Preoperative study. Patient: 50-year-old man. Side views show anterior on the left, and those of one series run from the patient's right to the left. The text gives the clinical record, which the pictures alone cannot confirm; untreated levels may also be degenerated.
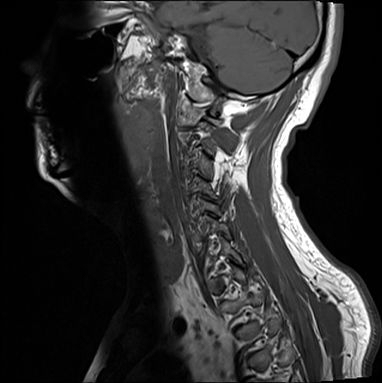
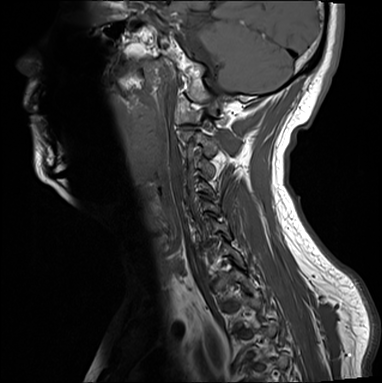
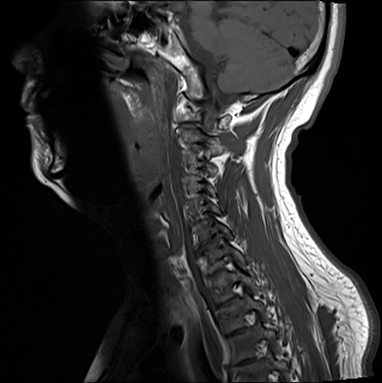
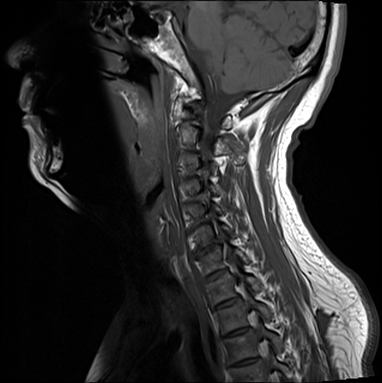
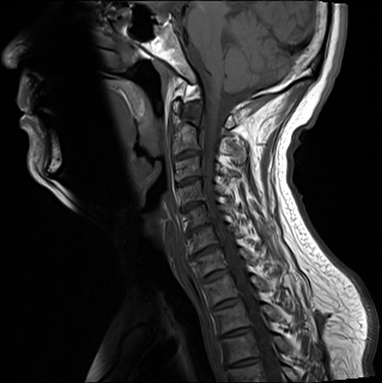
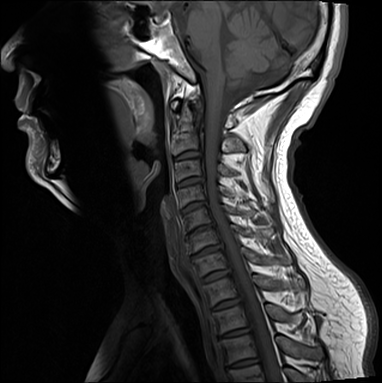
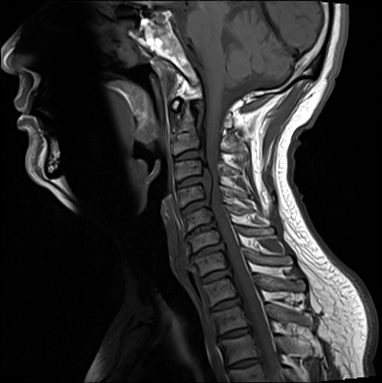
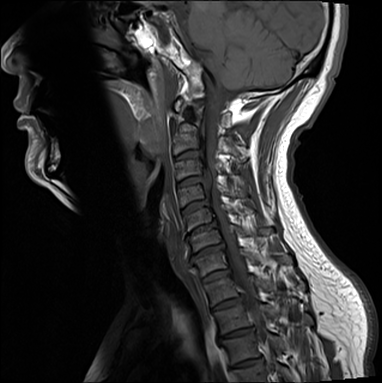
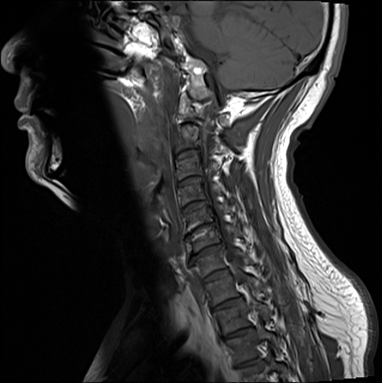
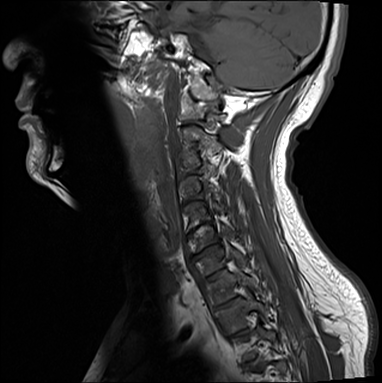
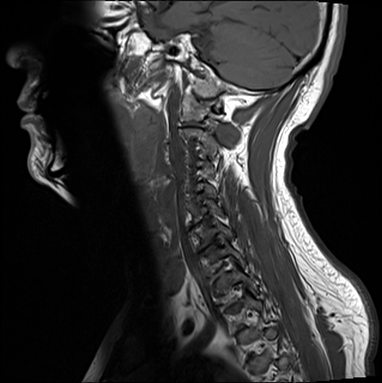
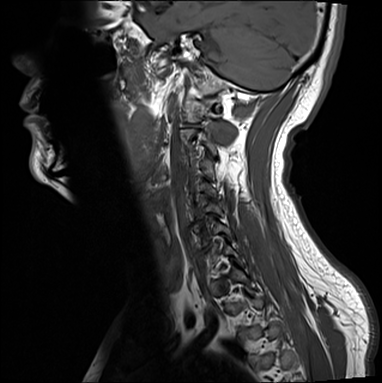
Images 1 to 12: T1-weighted MRI in the sagittal plane.
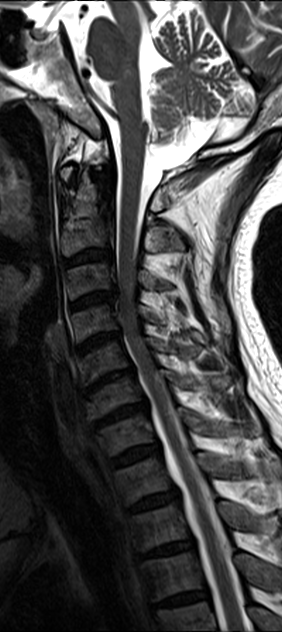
Image 13: sagittal T2 MRI.
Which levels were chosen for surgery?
C4/C5, C5/C6 and C6/C7.
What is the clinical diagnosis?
Symptomatic cervical spondylosis.
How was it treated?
The patient went on to combined ACDF and ACCF at C4/C5, C5/C6 and C6/C7.